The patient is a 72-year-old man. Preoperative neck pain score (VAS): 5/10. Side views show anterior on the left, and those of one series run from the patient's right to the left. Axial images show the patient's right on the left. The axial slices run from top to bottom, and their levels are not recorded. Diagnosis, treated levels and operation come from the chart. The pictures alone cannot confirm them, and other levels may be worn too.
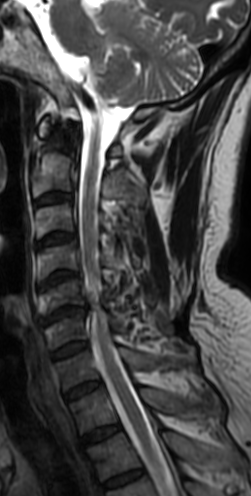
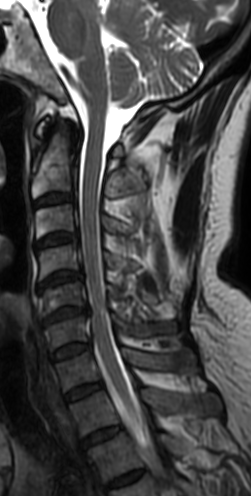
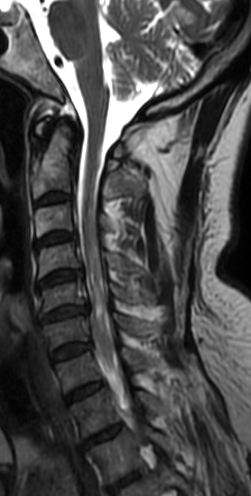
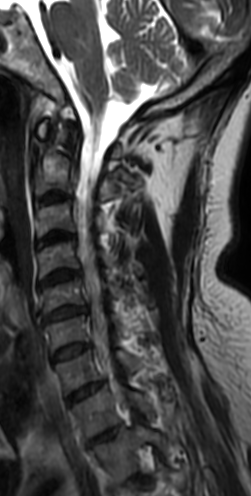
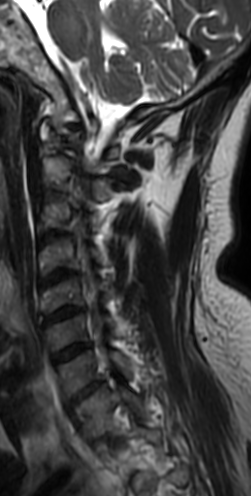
Images 1 to 5: sagittal T2 MRI.
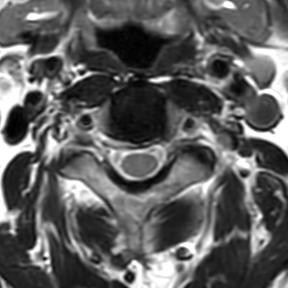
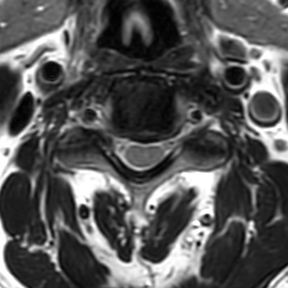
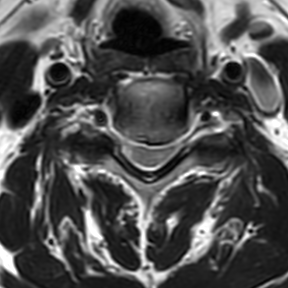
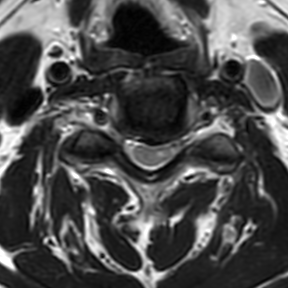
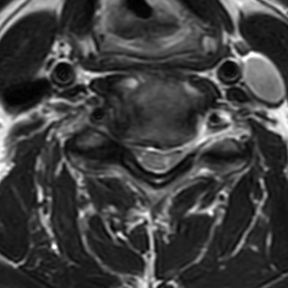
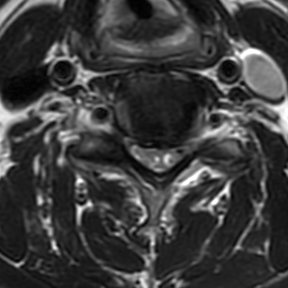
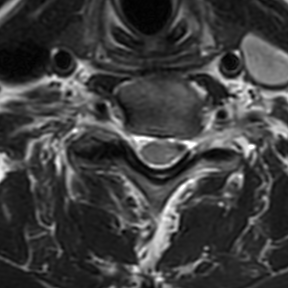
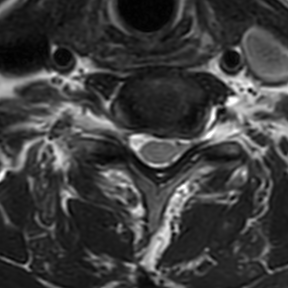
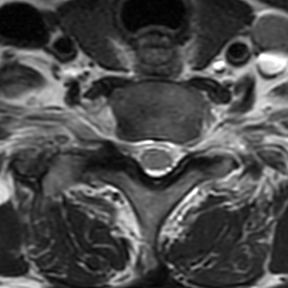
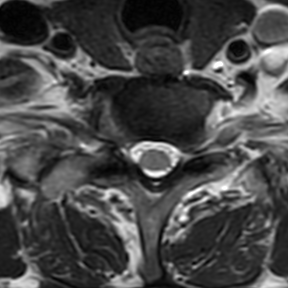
Images 6 to 15: transverse T2 MRI.
{"study": "cervical spine", "clinical_diagnosis": "symptomatic cervical spondylosis", "levels": ["C5-6"], "operation": "anterior cervical discectomy and fusion (ACDF)"}